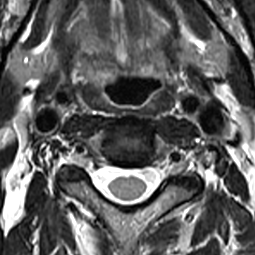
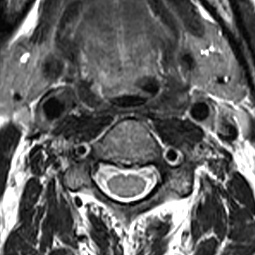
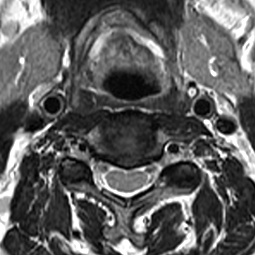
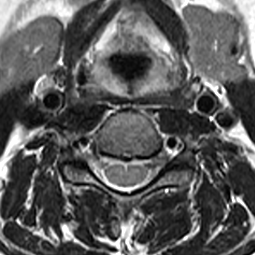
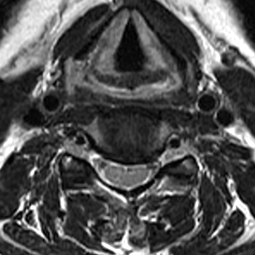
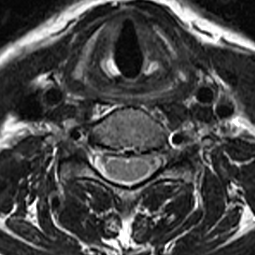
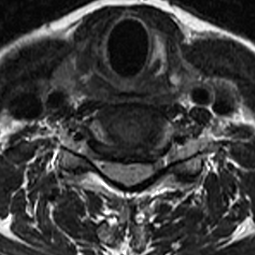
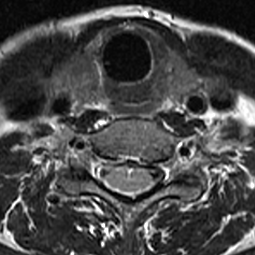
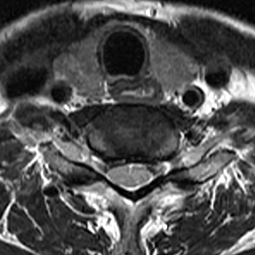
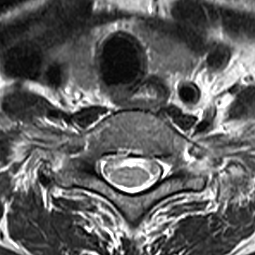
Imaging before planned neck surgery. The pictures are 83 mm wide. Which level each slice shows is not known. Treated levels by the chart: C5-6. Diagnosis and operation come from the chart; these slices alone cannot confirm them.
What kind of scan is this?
This is a T2-weighted MRI in the axial plane of the neck.
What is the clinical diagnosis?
Cervical spondylosis.
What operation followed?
The patient went on to anterior cervical discectomy and fusion.